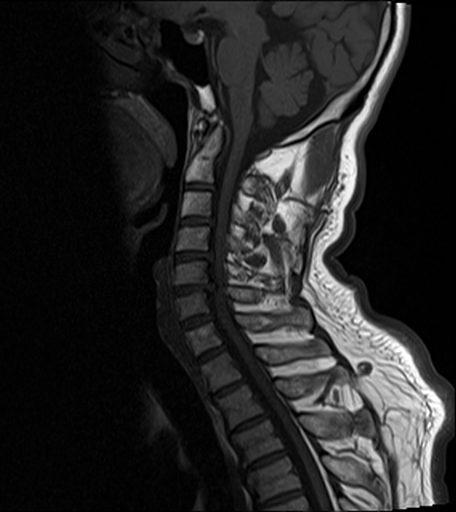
Image 1: sagittal T1-weighted MRI.
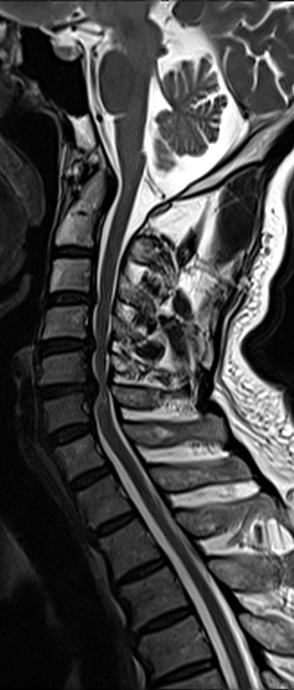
Image 2: T2-weighted MRI in the sagittal plane.
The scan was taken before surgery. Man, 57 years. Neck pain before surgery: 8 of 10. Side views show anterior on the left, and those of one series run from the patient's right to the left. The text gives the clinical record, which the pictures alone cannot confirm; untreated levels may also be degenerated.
Clinical diagnosis: cervical spondylosis. The levels chosen for surgery are C4-C5 and C5-C6.